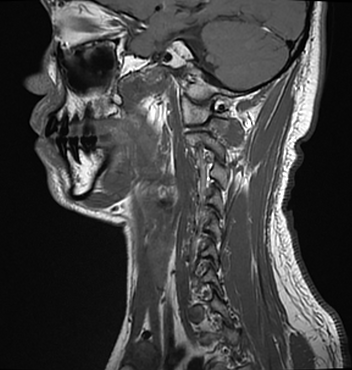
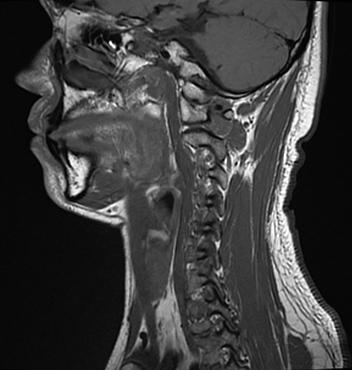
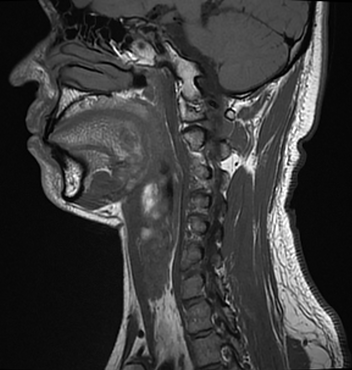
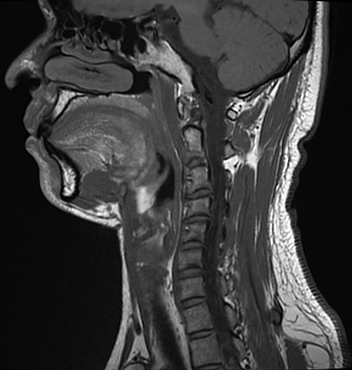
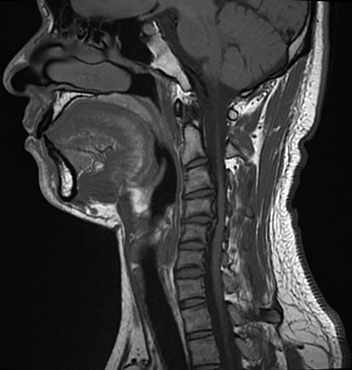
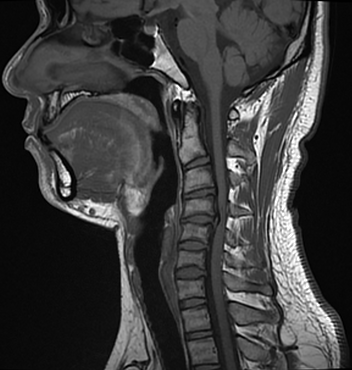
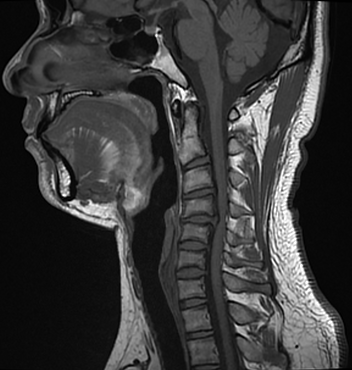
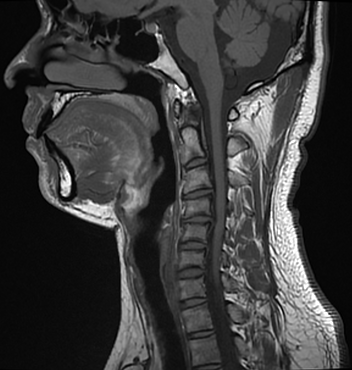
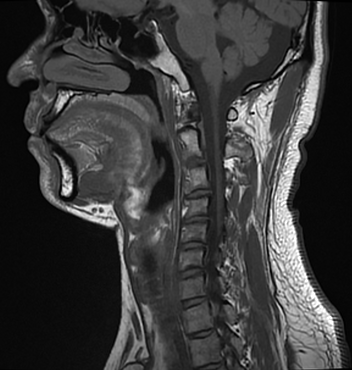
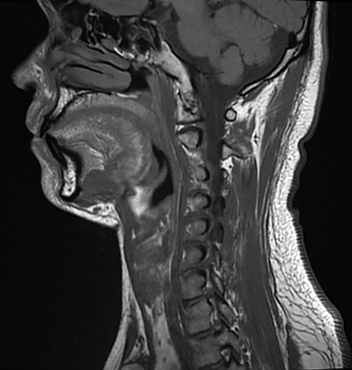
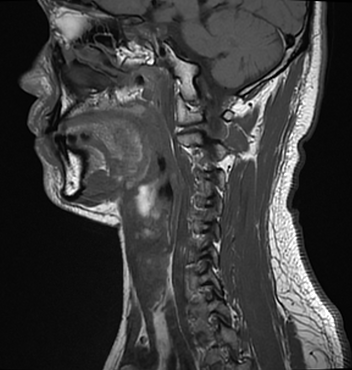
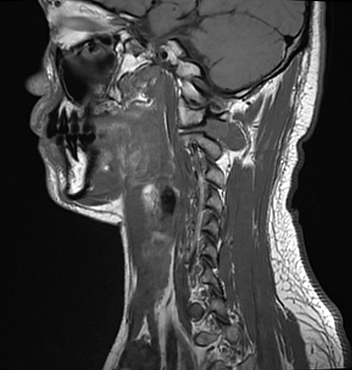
Images 1 to 12: sagittal T1 MRI.
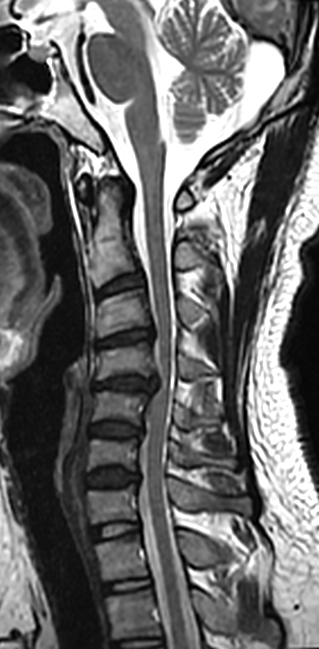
Image 13: sagittal T2-weighted MRI.
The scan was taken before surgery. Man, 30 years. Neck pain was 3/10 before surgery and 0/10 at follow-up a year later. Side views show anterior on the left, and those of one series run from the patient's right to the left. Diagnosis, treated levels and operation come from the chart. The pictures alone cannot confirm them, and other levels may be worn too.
The clinical diagnosis was cervical spondylosis. The levels chosen for surgery are C3-4 and C4-5. The patient went on to anterior cervical discectomy and fusion (ACDF) at C3-4 and C4-5.